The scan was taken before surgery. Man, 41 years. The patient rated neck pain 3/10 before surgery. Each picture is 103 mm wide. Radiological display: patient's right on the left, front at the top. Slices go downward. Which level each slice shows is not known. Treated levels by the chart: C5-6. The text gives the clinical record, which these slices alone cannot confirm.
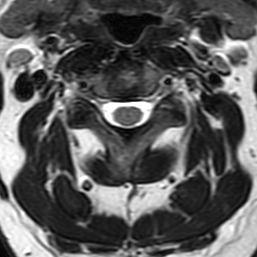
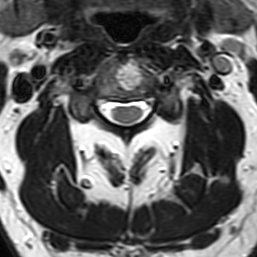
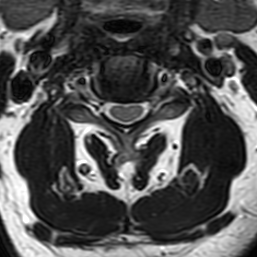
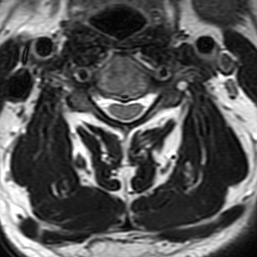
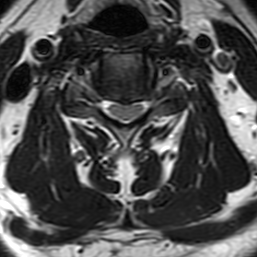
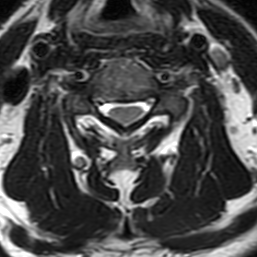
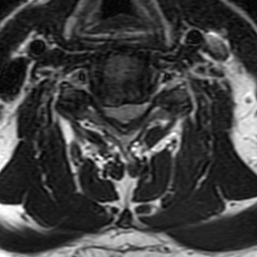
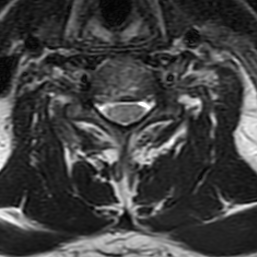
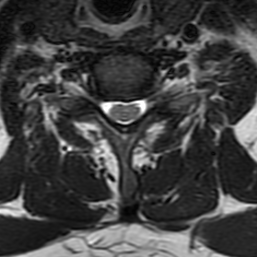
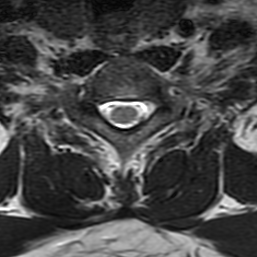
Cervical spine, T2-weighted MRI in the axial plane. The clinical diagnosis was cervical spondylosis. Surgery was anterior cervical discectomy and fusion (ACDF).